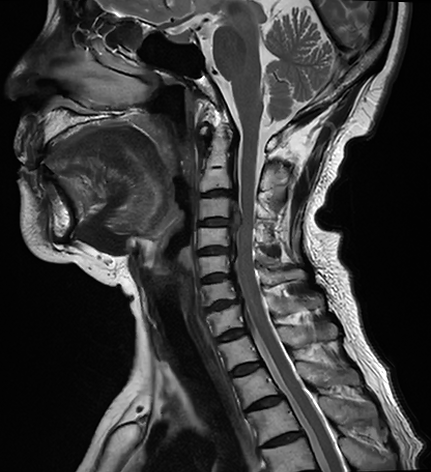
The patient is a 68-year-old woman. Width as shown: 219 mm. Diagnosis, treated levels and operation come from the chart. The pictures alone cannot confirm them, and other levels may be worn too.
This is a sagittal T2-weighted MRI of the neck. Diagnosis: spondylosis of the cervical spine. The treated levels are C3-4 and C4-5. Surgery was anterior cervical discectomy and fusion at C3-4 and C4-5.